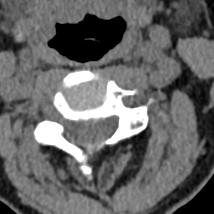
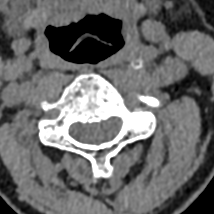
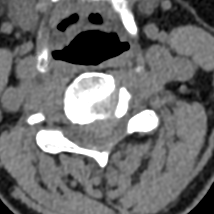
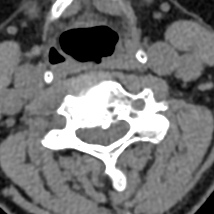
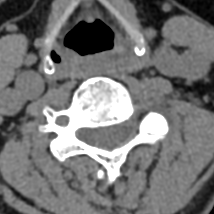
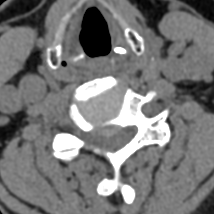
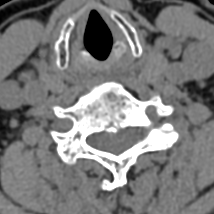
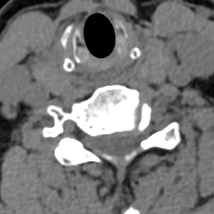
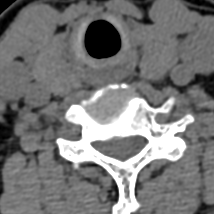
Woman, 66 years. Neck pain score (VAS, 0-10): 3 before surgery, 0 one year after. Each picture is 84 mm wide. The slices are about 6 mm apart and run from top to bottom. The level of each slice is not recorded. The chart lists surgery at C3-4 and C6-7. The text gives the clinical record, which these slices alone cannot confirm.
Study: Cervical spine, transverse CT.
The patient has cervical spondylosis. The patient went on to anterior cervical discectomy and fusion.